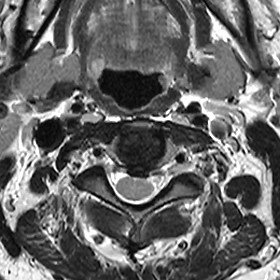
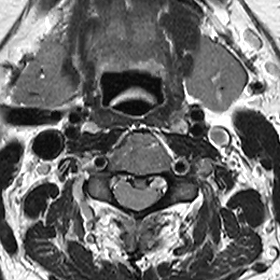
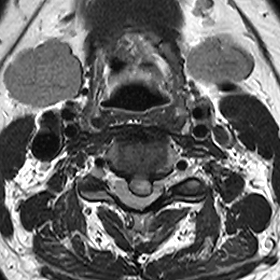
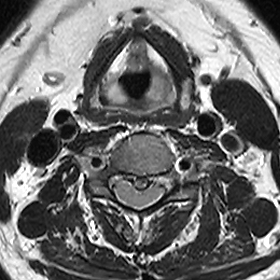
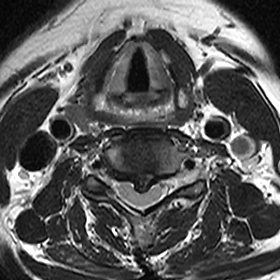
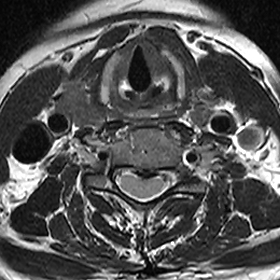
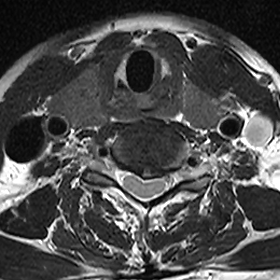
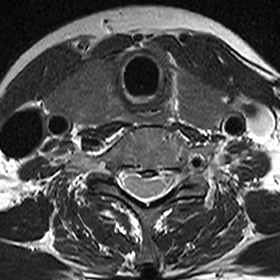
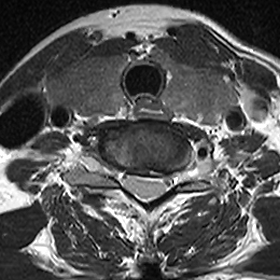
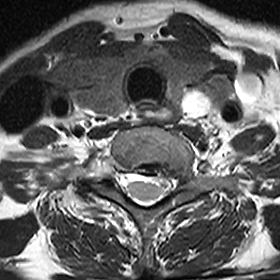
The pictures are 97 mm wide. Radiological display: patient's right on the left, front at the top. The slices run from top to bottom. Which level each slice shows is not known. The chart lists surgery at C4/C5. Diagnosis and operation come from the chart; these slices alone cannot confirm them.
{"study": "transverse T2 MRI", "clinical_diagnosis": "spondylosis of the cervical spine", "operation": "ACCF"}